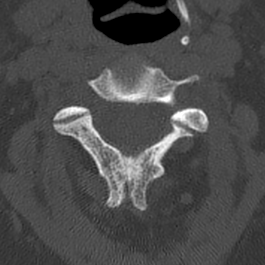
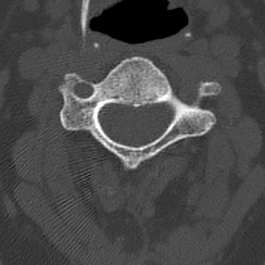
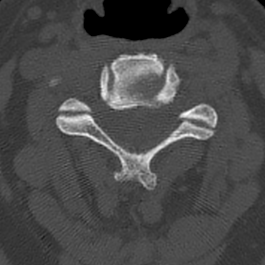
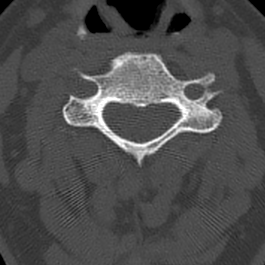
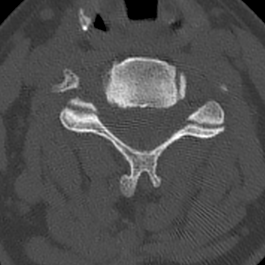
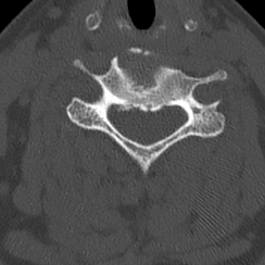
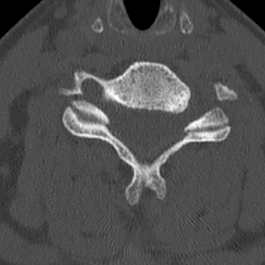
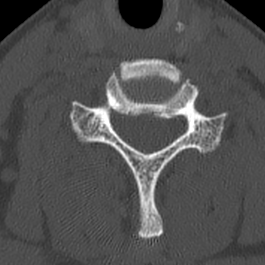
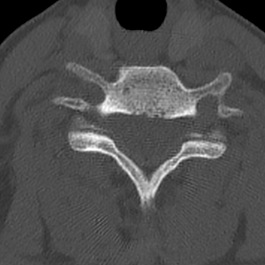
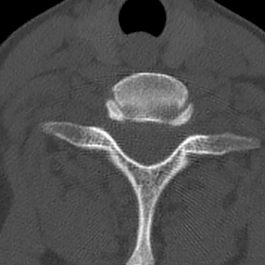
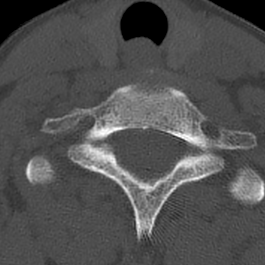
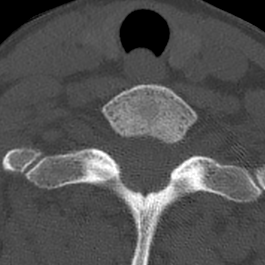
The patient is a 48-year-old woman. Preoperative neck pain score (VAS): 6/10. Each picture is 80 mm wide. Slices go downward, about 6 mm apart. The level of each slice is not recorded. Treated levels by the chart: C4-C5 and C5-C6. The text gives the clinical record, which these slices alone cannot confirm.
Axial CT in a bone window of the cervical spine. The clinical diagnosis was cervical spondylosis. Treatment: anterior cervical discectomy and fusion.